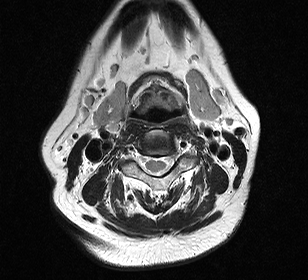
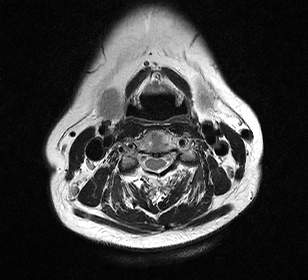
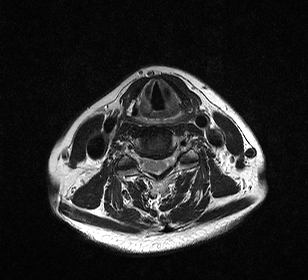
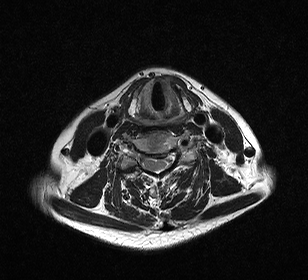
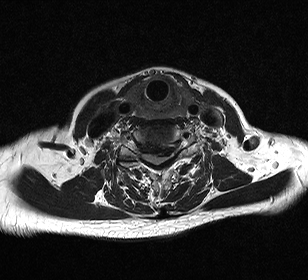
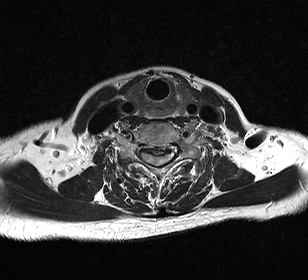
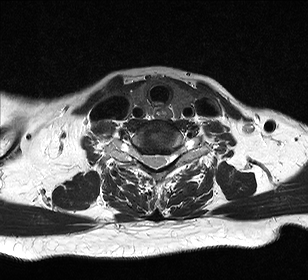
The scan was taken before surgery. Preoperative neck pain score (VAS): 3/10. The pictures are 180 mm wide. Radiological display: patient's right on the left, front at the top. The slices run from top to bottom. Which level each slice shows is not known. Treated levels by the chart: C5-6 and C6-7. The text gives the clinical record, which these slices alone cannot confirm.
Study: This is an axial T2-weighted MRI of the neck.
The patient has symptomatic cervical spondylosis. Surgery was ACCF.